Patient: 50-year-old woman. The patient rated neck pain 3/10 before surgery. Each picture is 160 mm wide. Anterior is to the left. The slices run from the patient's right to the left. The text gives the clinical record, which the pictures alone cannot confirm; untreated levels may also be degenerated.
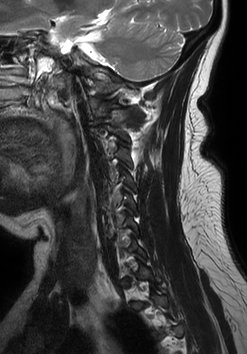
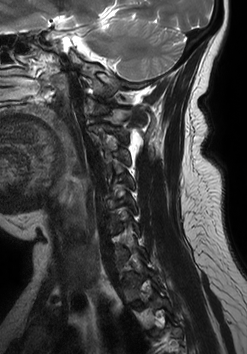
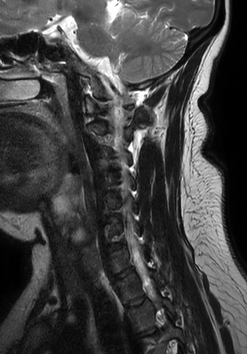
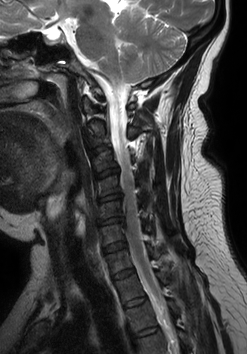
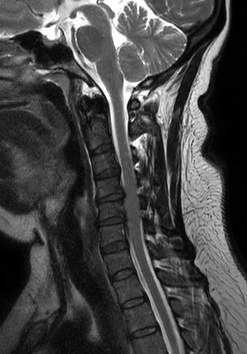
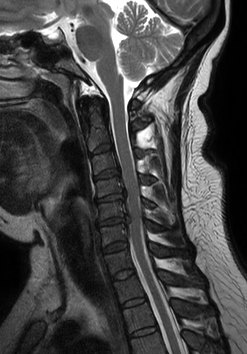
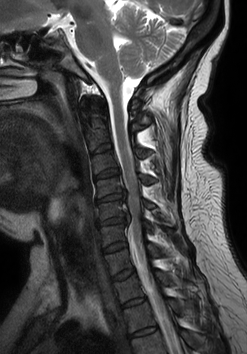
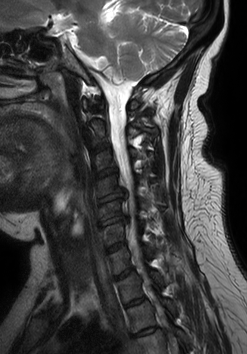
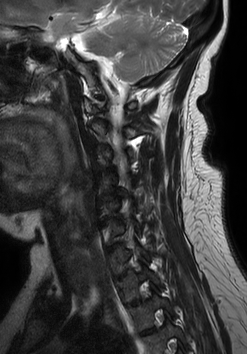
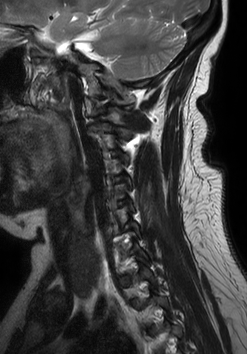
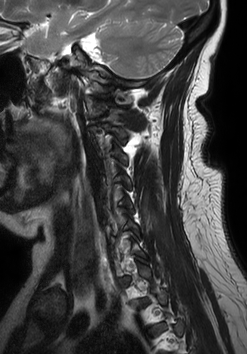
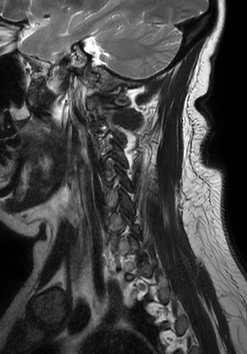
{"study": "sagittal T2-weighted MRI", "clinical_diagnosis": "spondylosis of the cervical spine", "levels": ["C4-5", "C5-6"], "operation": "anterior discectomy and fusion"}